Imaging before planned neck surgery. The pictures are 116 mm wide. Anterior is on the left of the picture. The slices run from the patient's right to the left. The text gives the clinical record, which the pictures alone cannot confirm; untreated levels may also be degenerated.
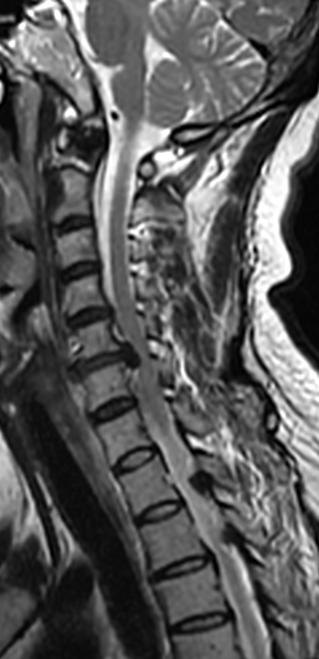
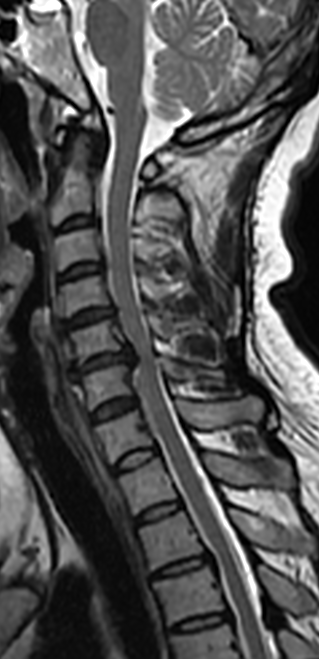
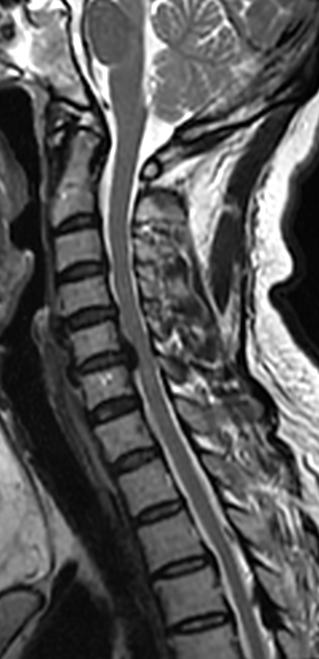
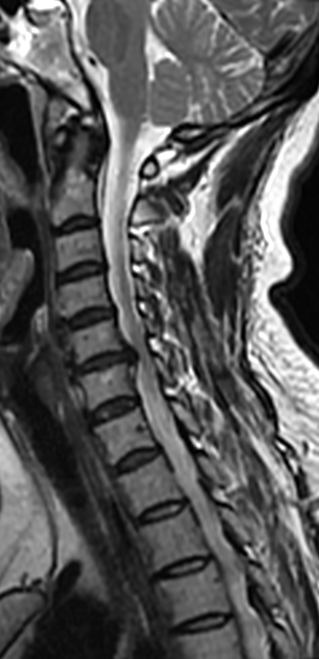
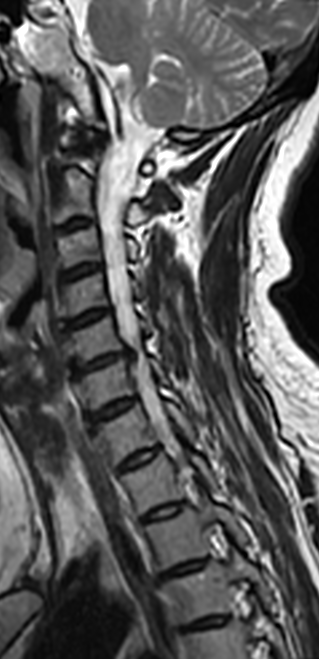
- Sagittal T2 MRI of the cervical spine.
- The patient has spondylosis of the cervical spine.
- One disc level was treated: C5-6.
- Treatment: anterior discectomy and fusion, C5-6.